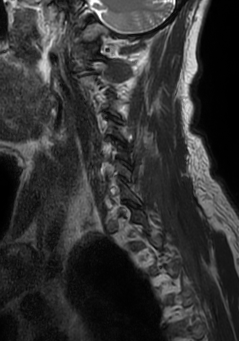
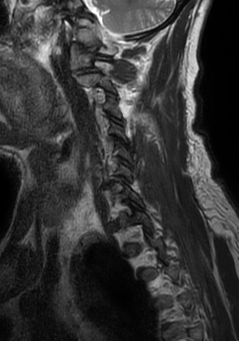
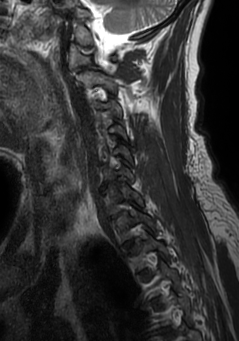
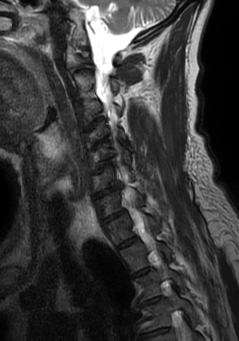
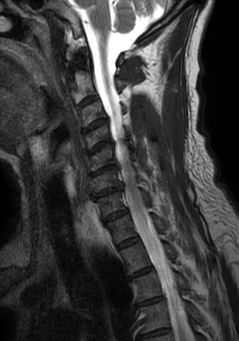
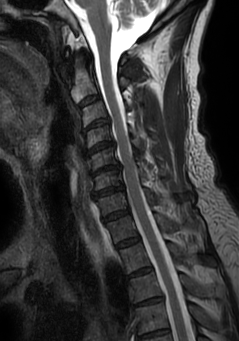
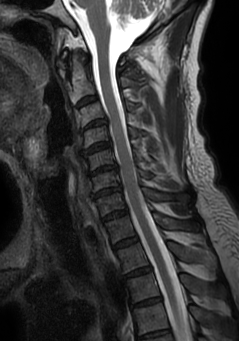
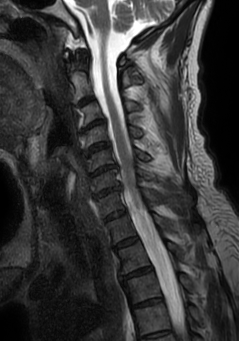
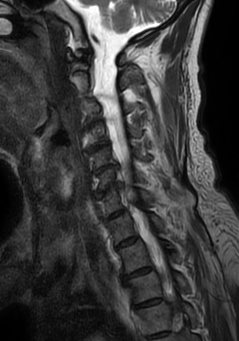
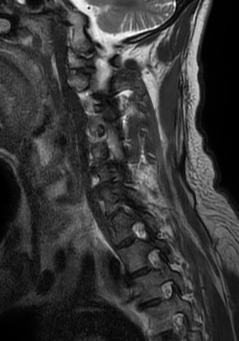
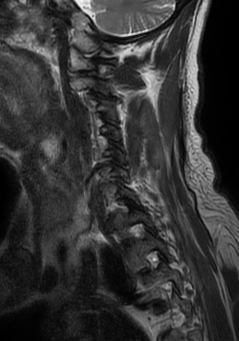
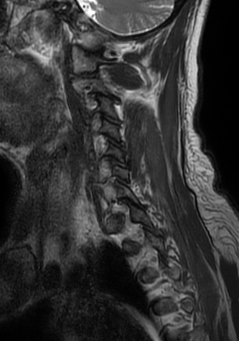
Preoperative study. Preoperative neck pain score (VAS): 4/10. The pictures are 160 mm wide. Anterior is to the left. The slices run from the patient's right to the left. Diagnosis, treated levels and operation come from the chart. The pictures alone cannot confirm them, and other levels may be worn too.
{"study": "T2-weighted MRI in the sagittal plane", "clinical_diagnosis": "spondylosis of the cervical spine", "levels": ["C5-6", "C6-7"], "operation": "anterior cervical discectomy and fusion (ACDF)"}